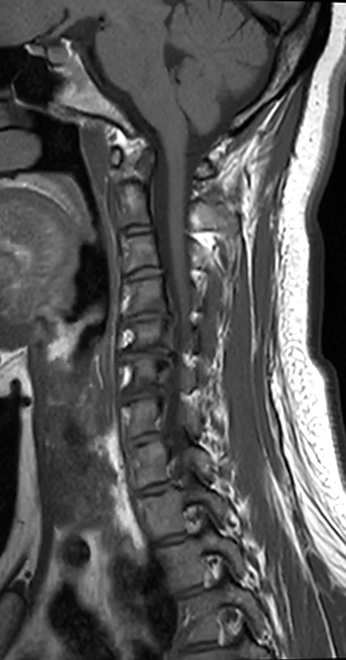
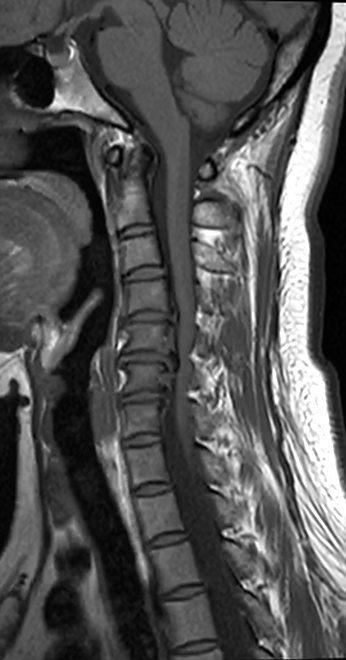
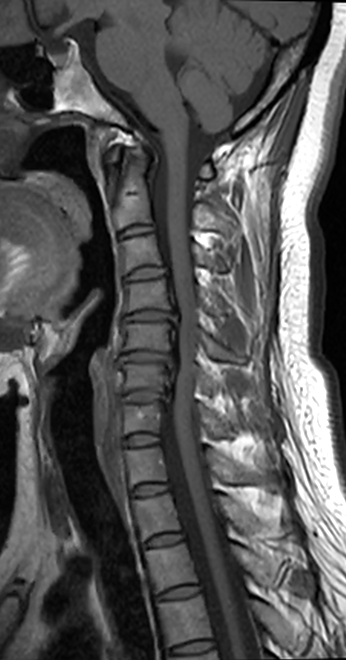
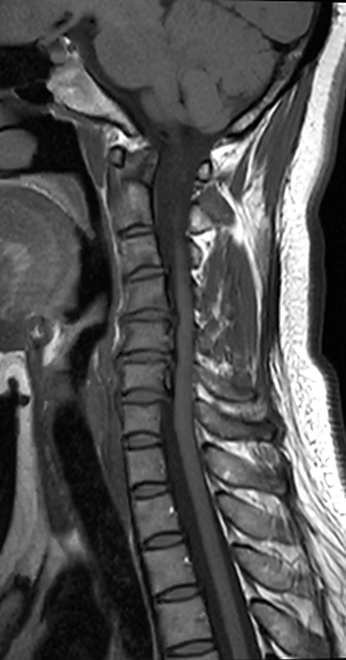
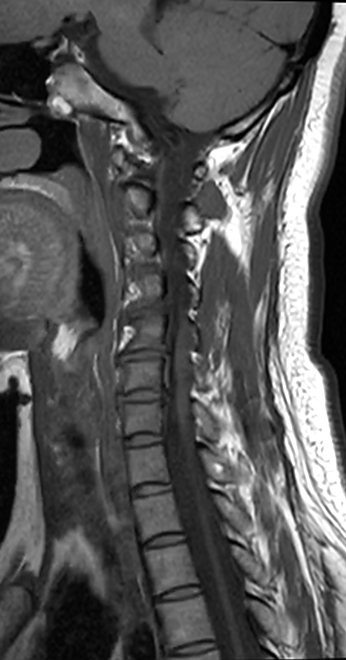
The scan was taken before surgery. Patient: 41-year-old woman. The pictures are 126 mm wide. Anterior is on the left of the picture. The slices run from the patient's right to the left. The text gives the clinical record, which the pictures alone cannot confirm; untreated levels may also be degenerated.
Study: This is a sagittal T1-weighted MRI of the neck.
The clinical diagnosis was spondylosis of the cervical spine. The levels chosen for surgery are C4-5, C5-6 and C6-7. Surgery was combined ACDF and ACCF at C4-5, C5-6 and C6-7.